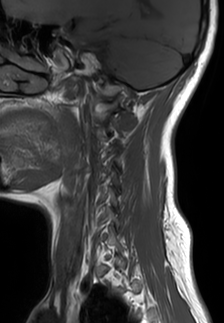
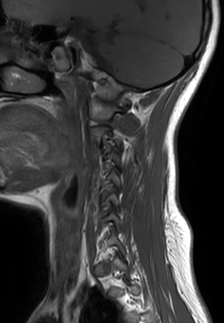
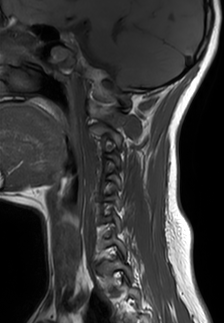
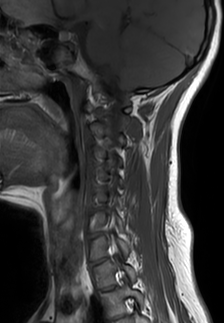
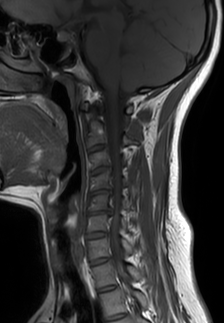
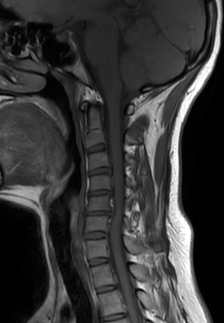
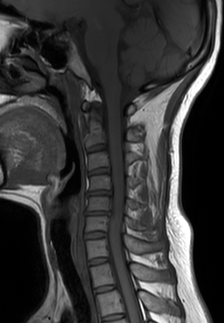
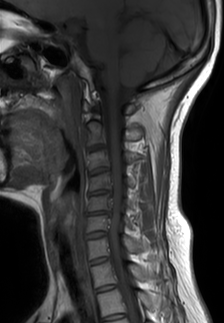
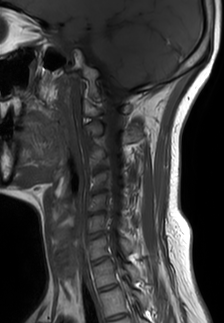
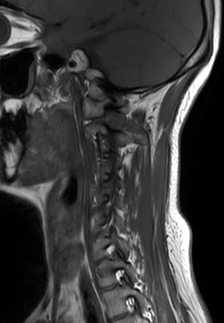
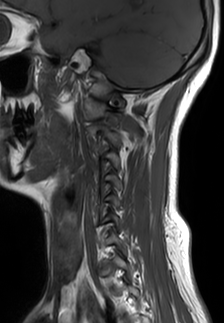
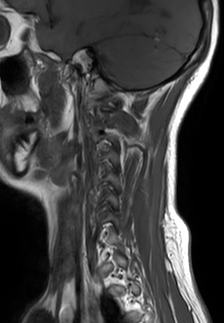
Images 1 to 12: sagittal T1 MRI.
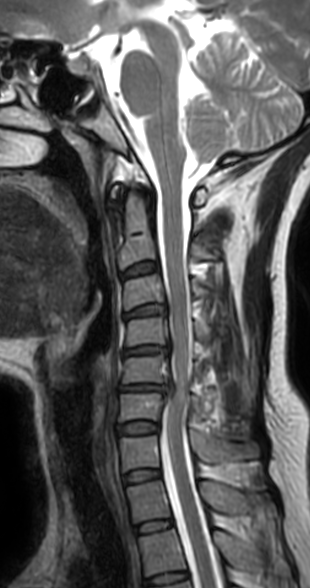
Image 13: sagittal T2 MRI.
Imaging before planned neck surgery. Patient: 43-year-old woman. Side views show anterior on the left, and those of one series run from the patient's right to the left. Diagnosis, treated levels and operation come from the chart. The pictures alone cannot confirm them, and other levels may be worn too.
The patient has mixed cervical spondylotic myelopathy and radiculopathy. Surgery treated C4-5 and C5-6. The patient went on to anterior discectomy and fusion at C4-5 and C5-6.